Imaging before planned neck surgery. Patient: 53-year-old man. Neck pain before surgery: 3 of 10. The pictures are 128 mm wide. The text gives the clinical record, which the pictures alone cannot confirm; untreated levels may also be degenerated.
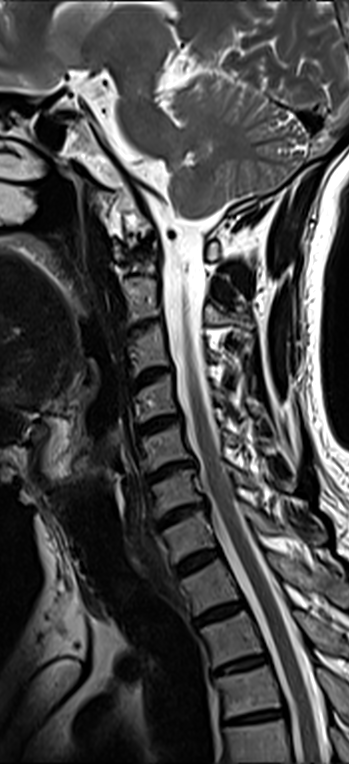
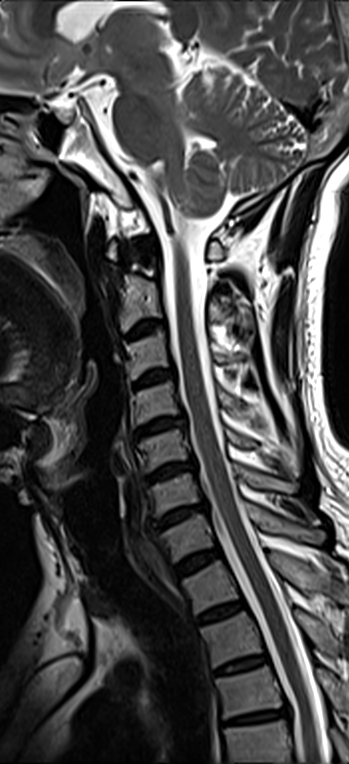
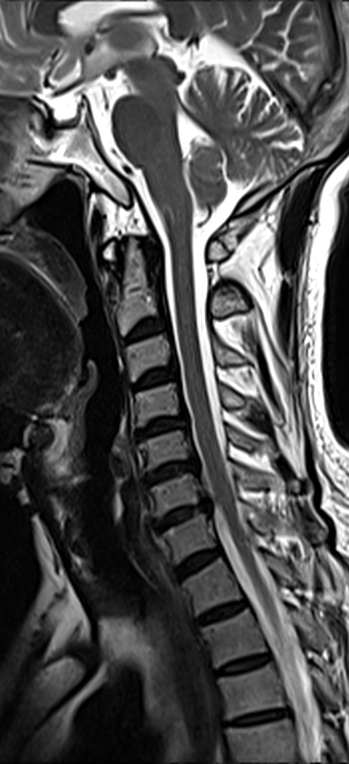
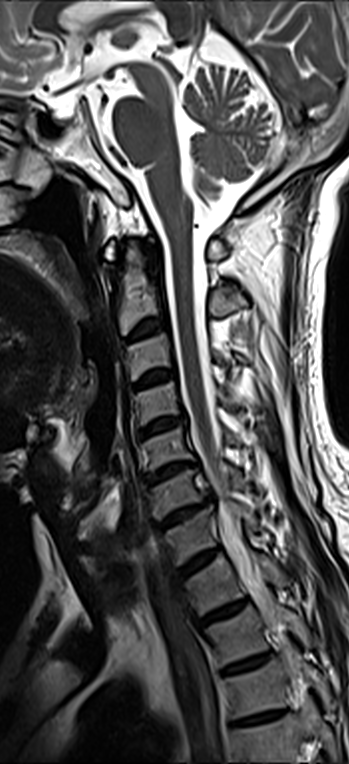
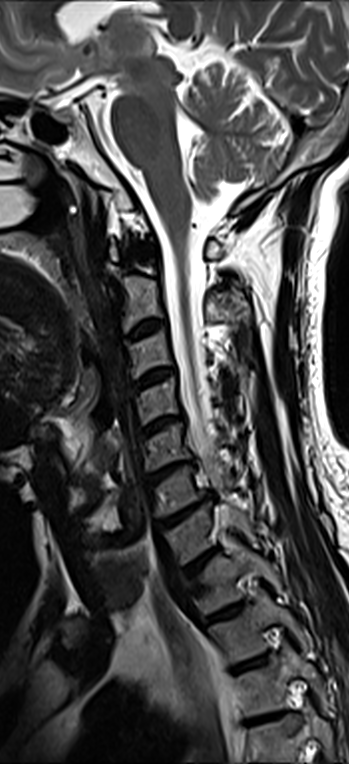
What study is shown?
Cervical spine, T2-weighted MRI in the sagittal plane.
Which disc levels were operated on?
C5/C6 and C6/C7.
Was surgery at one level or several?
Two levels.
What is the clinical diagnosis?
Symptomatic cervical spondylosis.
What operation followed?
Treatment: ACDF, C5/C6 and C6/C7.